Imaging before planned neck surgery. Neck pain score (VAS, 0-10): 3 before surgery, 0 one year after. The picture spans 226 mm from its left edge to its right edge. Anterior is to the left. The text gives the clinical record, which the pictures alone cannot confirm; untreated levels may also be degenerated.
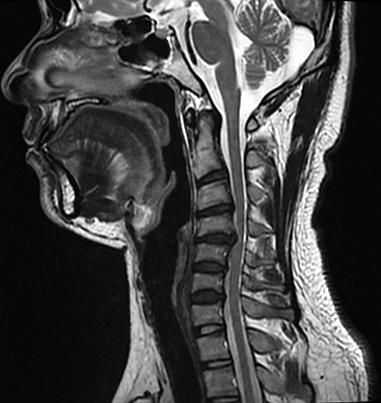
Study: Cervical spine, sagittal T2 MRI.
Diagnosis: cervical spondylosis. Surgery treated C3-4 and C4-5. Surgery was anterior cervical discectomy and fusion (ACDF) at C3-4 and C4-5.